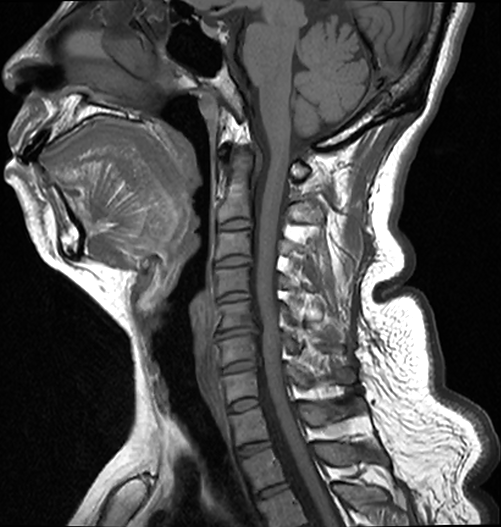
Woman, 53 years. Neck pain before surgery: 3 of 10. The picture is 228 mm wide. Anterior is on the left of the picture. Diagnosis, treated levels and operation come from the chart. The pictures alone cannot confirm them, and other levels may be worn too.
Study: T1-weighted MRI in the sagittal plane of the cervical spine.
The clinical diagnosis was cervical spondylosis. Two disc levels were treated: C5-C6 and C6-C7. Surgery was anterior discectomy and fusion at C5-C6 and C6-C7.